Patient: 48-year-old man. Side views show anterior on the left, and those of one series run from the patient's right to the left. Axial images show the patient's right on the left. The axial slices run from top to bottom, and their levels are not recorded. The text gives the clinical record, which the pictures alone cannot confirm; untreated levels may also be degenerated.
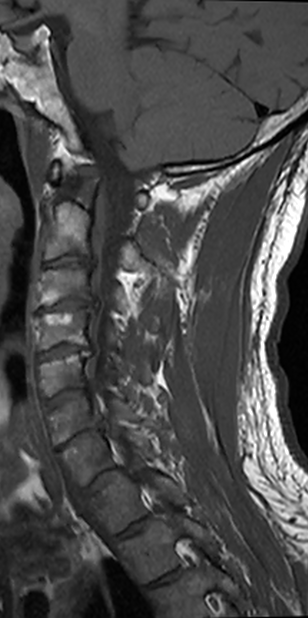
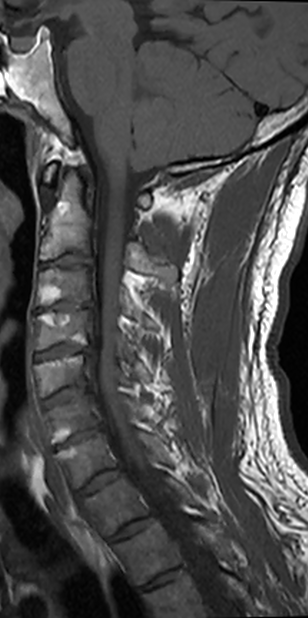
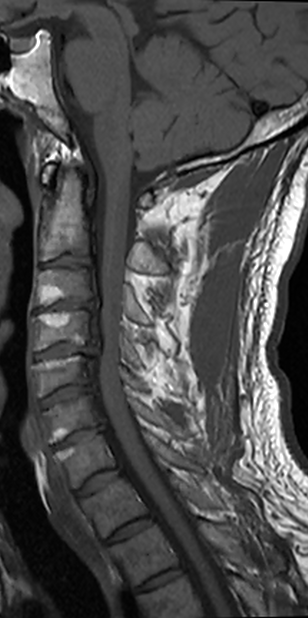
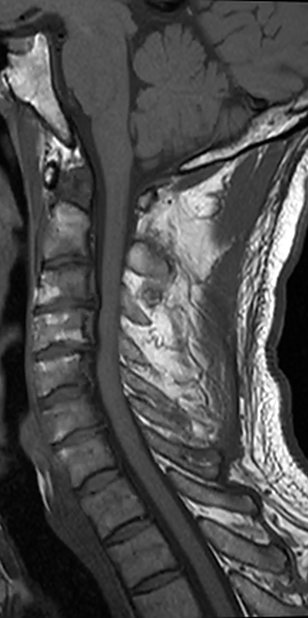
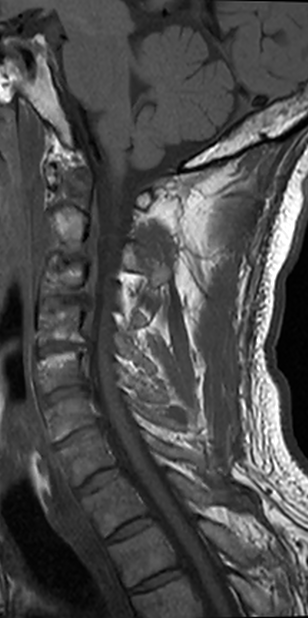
Images 1 to 5: T1-weighted MRI in the sagittal plane.
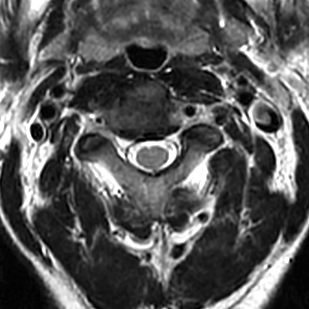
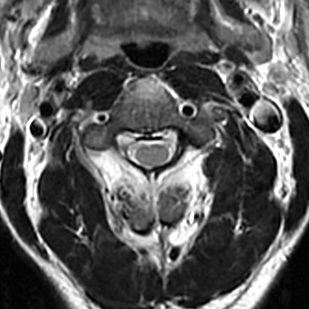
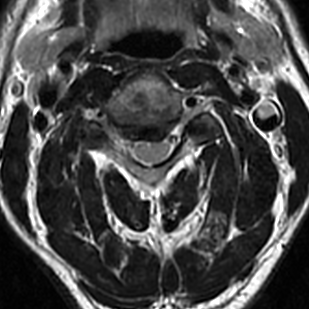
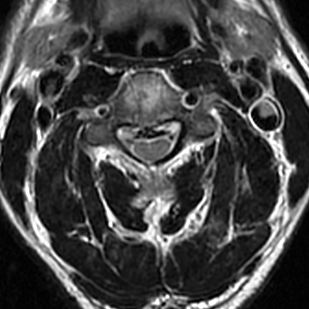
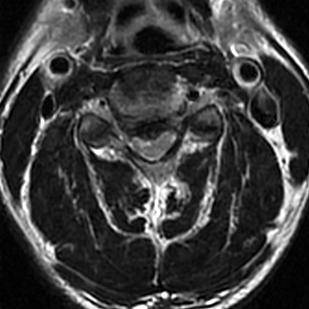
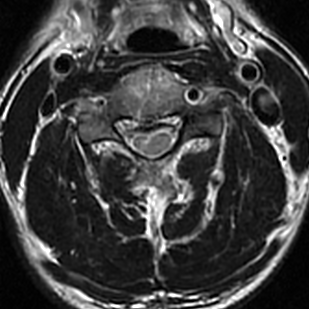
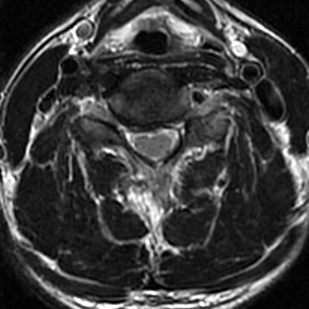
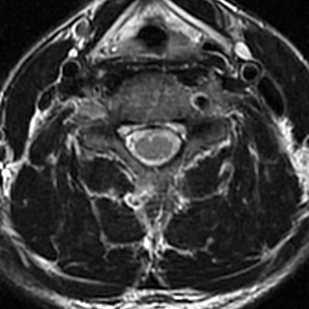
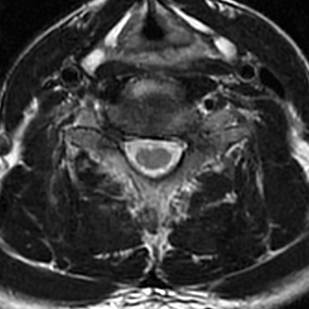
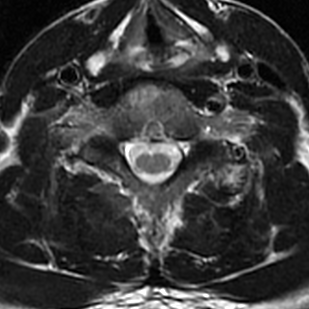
Images 6 to 15: axial T2-weighted MRI.
Clinical diagnosis: symptomatic cervical spondylosis. Three disc levels were treated: C4-5, C5-6 and C6-7. Treatment: ACCF, C4-5, C5-6 and C6-7.